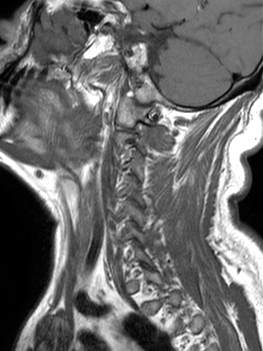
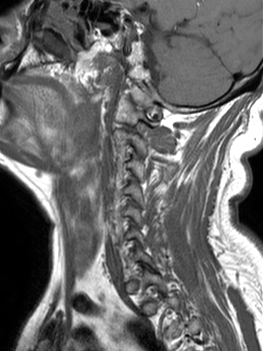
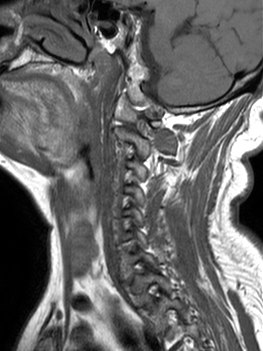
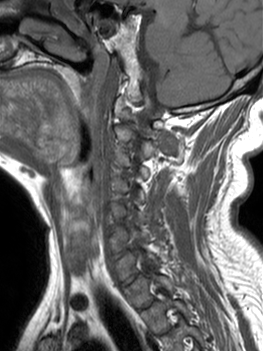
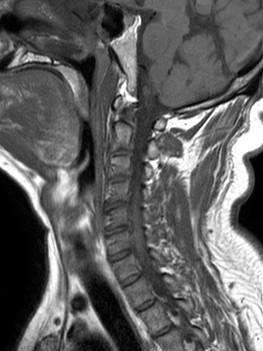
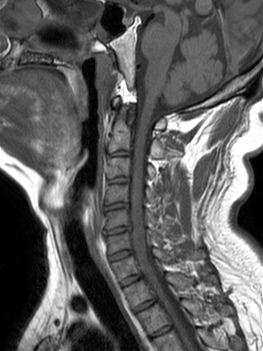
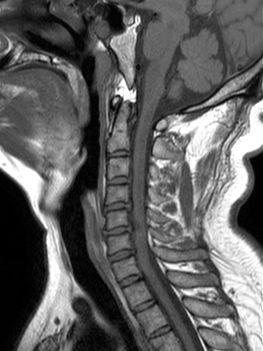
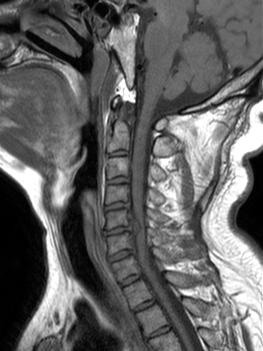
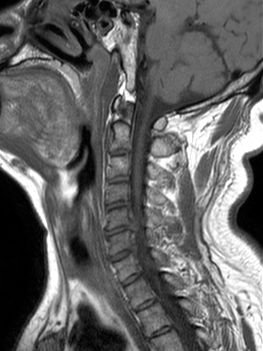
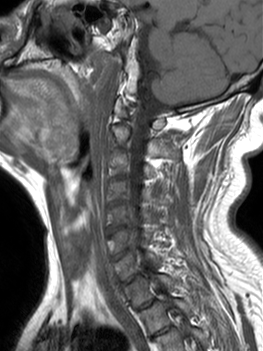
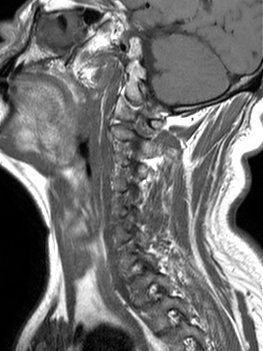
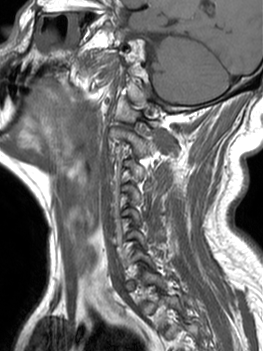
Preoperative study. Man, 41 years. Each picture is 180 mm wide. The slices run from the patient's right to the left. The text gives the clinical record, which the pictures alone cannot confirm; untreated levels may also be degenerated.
- T1-weighted MRI in the sagittal plane of the cervical spine.
- The patient has cervical spondylosis.
- Surgery treated C5-C6.
- Treatment: anterior cervical discectomy and fusion, C5-C6.